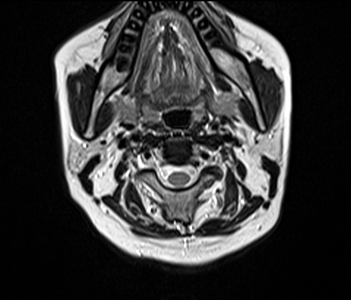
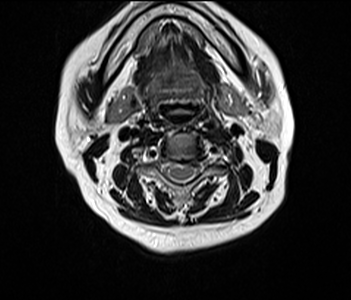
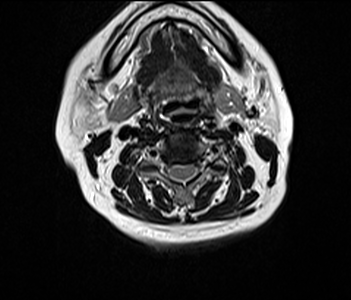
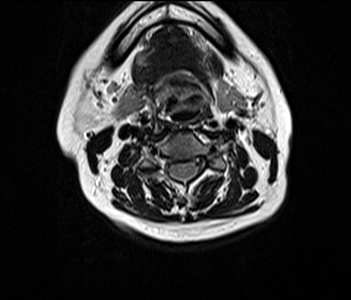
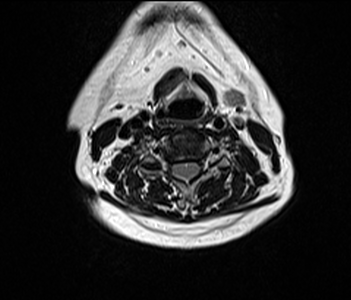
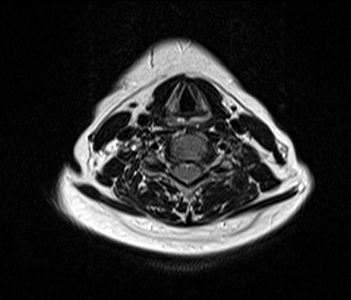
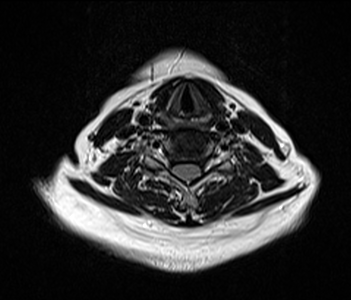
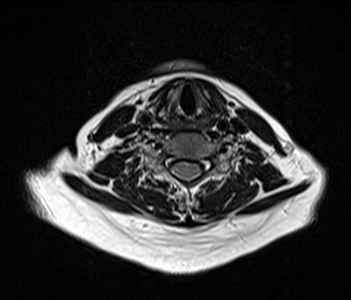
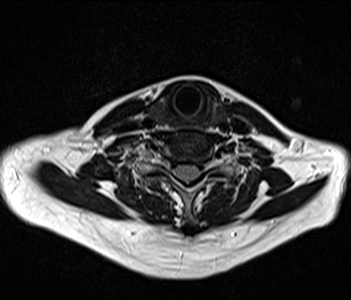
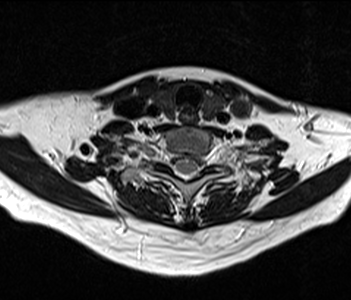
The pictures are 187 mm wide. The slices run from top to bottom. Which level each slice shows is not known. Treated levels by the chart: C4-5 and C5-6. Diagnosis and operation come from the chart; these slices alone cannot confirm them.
Cervical spine, axial T2-weighted MRI. The clinical diagnosis was cervical spondylosis. Surgery was anterior cervical discectomy and fusion (ACDF).